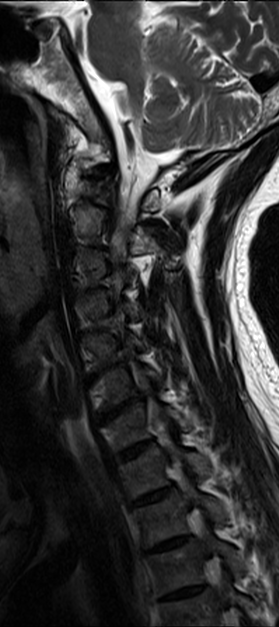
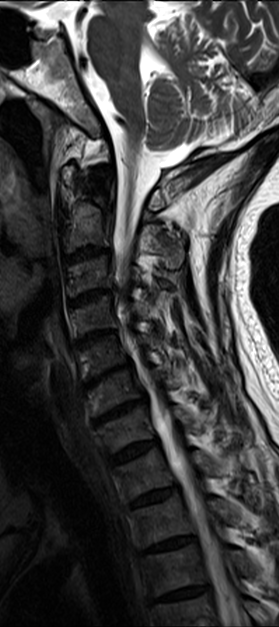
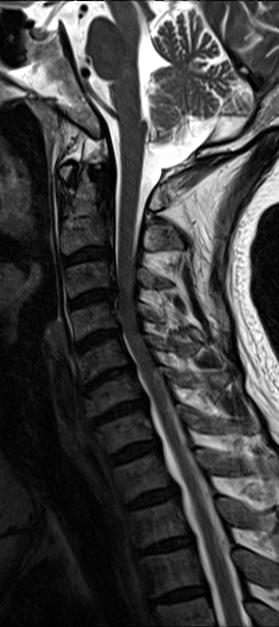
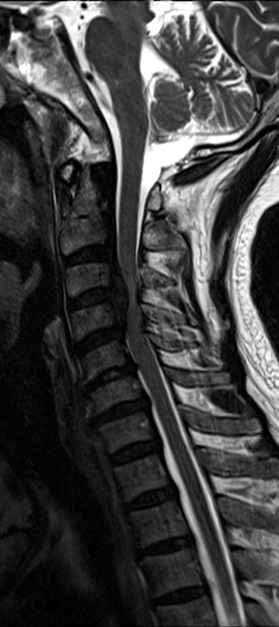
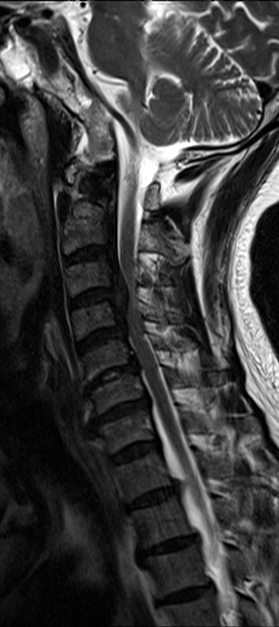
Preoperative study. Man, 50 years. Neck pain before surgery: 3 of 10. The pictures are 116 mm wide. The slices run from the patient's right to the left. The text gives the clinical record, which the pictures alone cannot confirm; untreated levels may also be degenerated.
- Cervical spine, sagittal T2-weighted MRI.
- Clinical diagnosis: symptomatic cervical spondylosis.
- The treated levels are C4-C5, C5-C6 and C6-C7.
- The patient went on to combined ACDF and ACCF at C4-C5, C5-C6 and C6-C7.